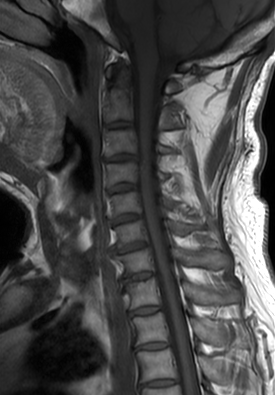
Image 1: sagittal T1-weighted MRI.
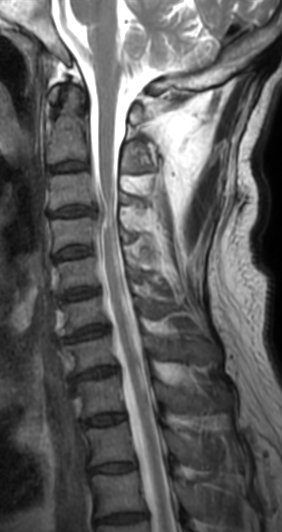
Image 2: T2-weighted MRI in the sagittal plane.
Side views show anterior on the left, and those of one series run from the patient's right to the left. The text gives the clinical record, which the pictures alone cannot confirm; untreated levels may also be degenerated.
Diagnosis: spondylosis of the cervical spine. The treated level is C3/C4. Surgery was anterior discectomy and fusion at C3/C4.